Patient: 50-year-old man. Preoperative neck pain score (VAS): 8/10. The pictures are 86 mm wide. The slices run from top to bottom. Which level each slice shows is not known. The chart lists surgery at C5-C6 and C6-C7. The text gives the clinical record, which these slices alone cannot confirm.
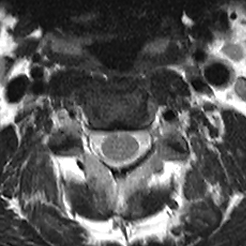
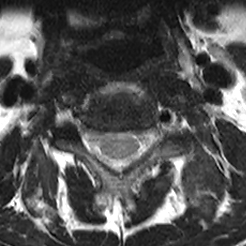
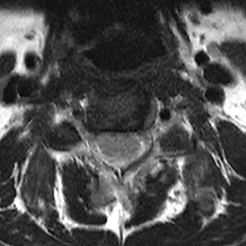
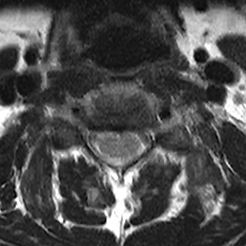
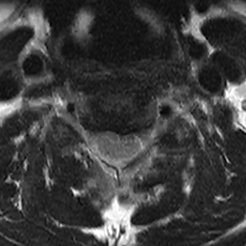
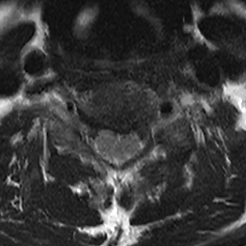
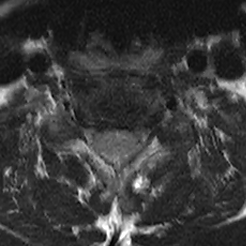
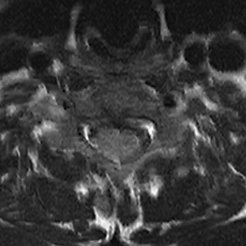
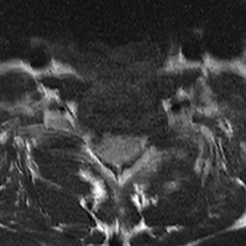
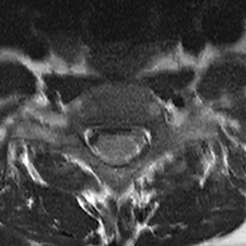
- Cervical spine, axial T2-weighted MRI.
- The clinical diagnosis was symptomatic cervical spondylosis.
- Treatment: ACDF.